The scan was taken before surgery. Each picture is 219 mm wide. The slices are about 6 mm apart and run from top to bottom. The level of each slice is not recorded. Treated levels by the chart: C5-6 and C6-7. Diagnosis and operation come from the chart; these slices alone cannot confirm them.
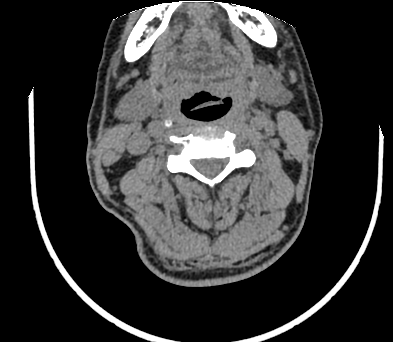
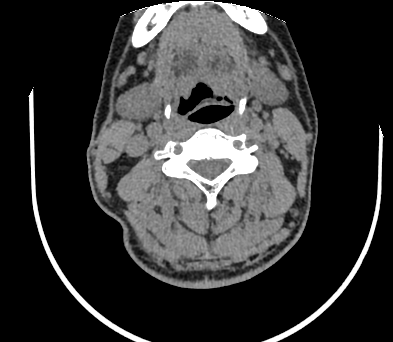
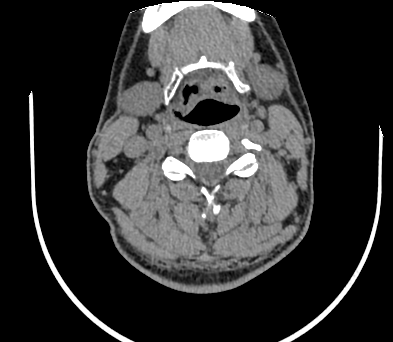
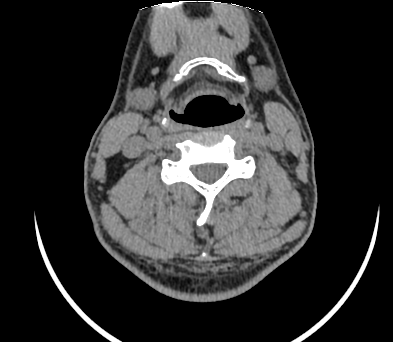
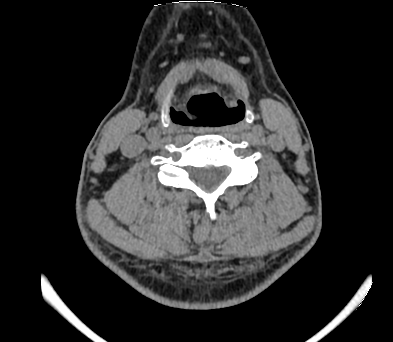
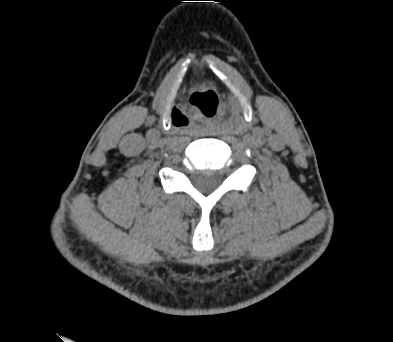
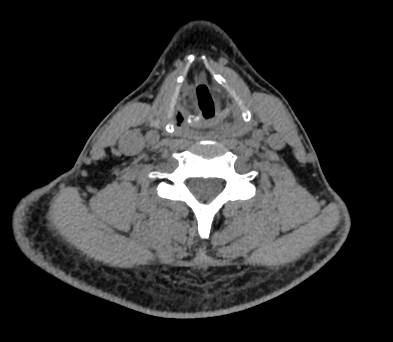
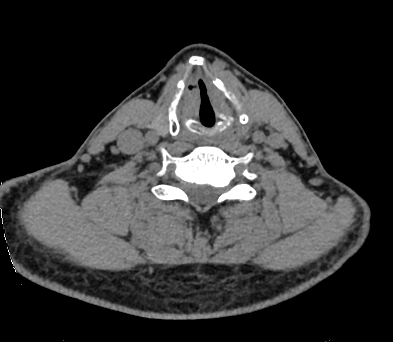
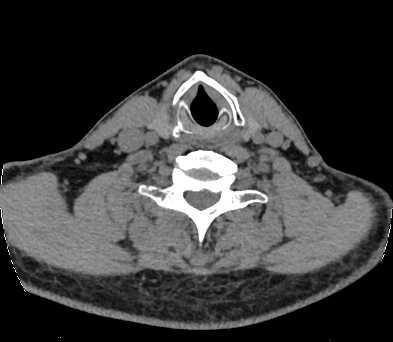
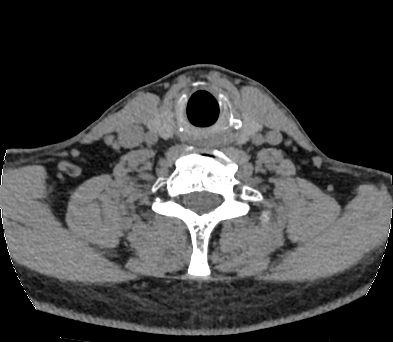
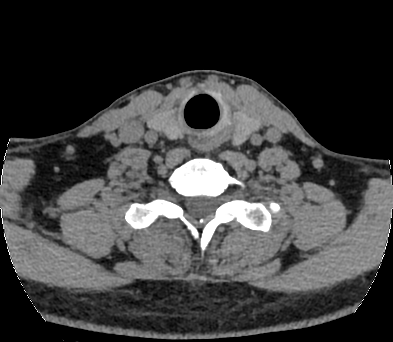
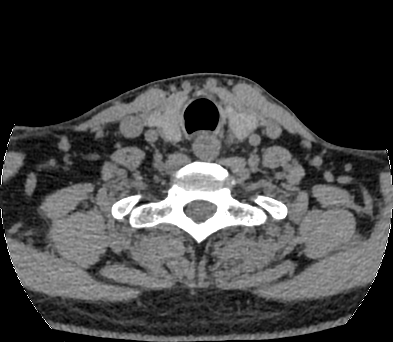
- This is an axial CT of the neck.
- Clinical diagnosis: symptomatic cervical spondylosis.